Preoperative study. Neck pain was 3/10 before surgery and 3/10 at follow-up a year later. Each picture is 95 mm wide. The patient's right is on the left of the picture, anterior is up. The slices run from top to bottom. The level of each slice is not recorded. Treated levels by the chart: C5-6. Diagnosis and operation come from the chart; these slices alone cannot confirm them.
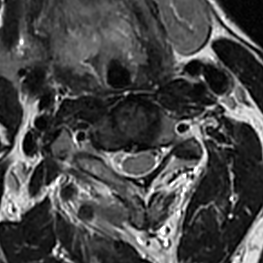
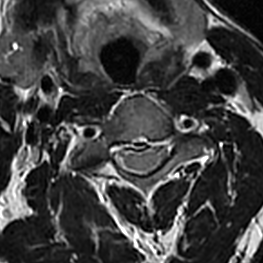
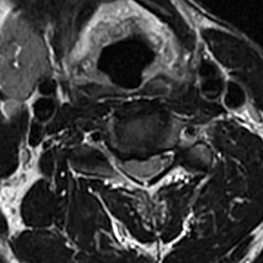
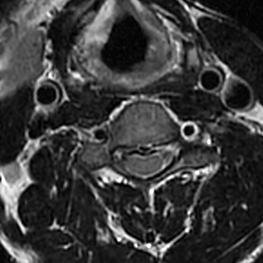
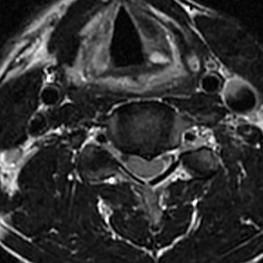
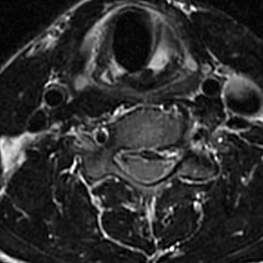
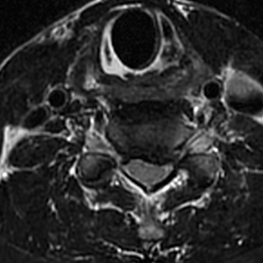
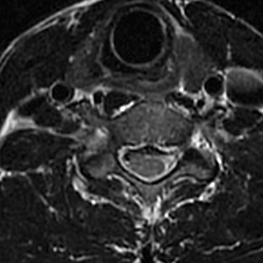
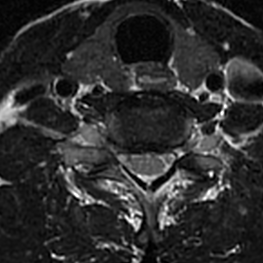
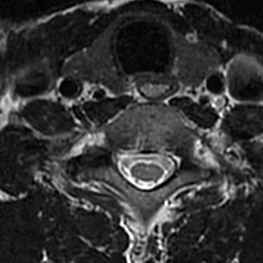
Study: This is an axial T2-weighted MRI of the neck.
Diagnosis: cervical spondylosis. The patient went on to anterior cervical discectomy and fusion.